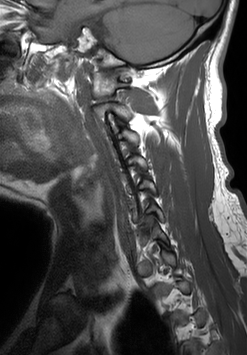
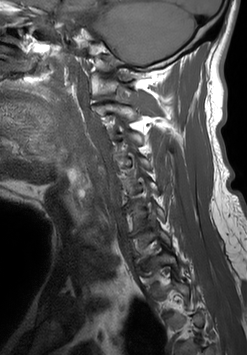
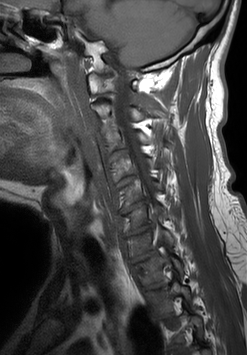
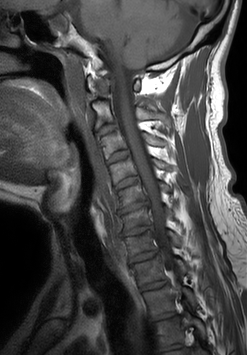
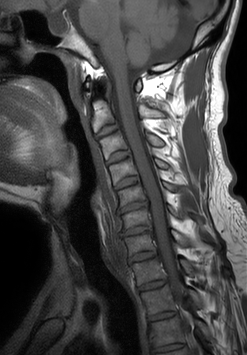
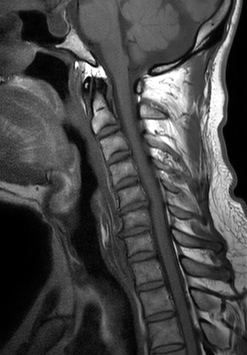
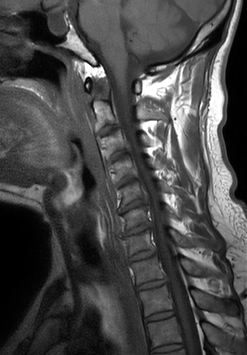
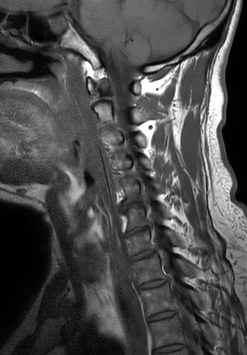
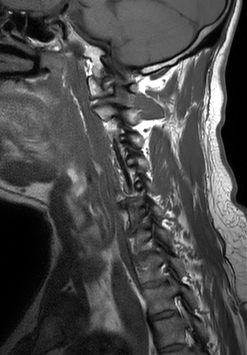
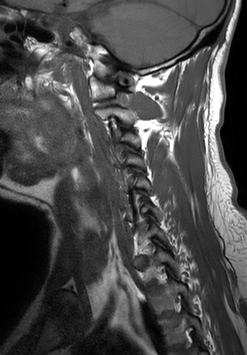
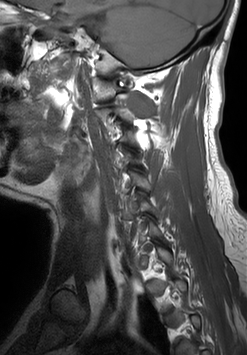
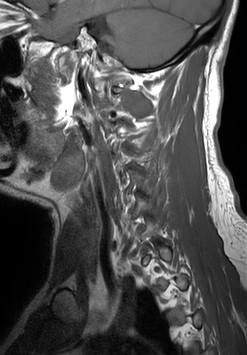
Images 1 to 12: T1-weighted MRI in the sagittal plane.
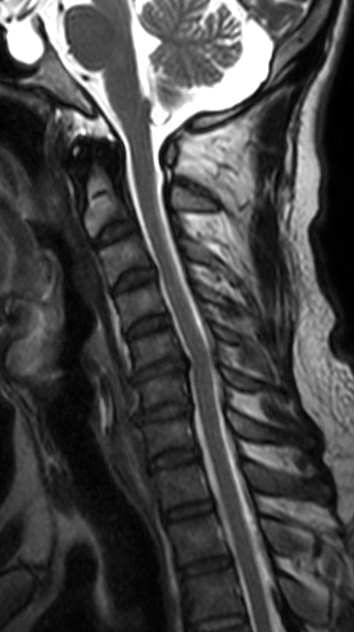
Image 13: sagittal T2 MRI.
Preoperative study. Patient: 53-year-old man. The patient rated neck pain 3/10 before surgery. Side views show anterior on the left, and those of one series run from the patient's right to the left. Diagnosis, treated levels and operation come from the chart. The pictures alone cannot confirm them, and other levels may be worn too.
- The patient has symptomatic cervical spondylosis.
- Surgery treated C5/C6 and C6/C7.
- Surgery was anterior cervical discectomy and fusion (ACDF) at C5/C6 and C6/C7.